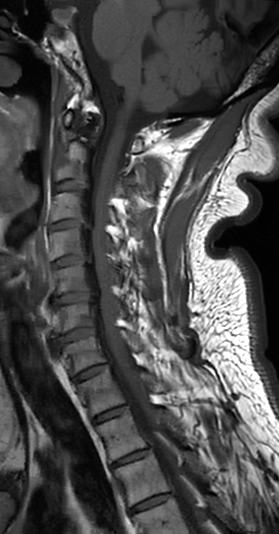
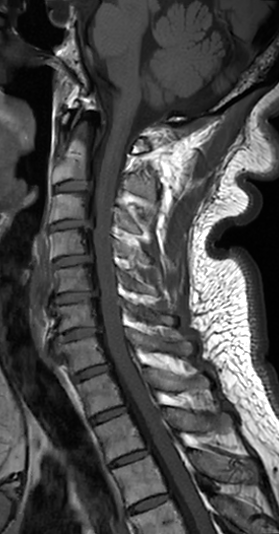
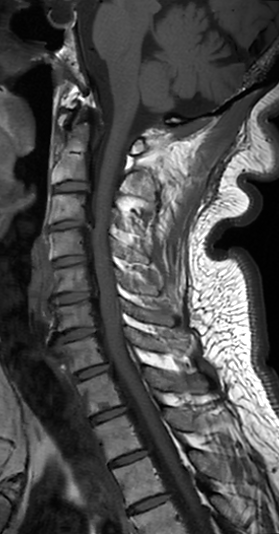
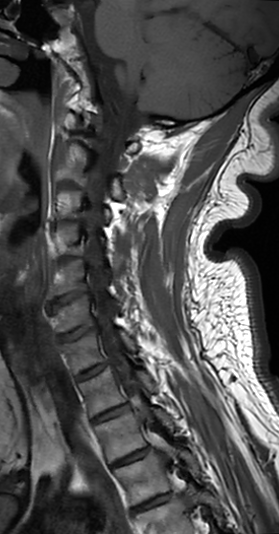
Images 1 to 4: sagittal T1 MRI.
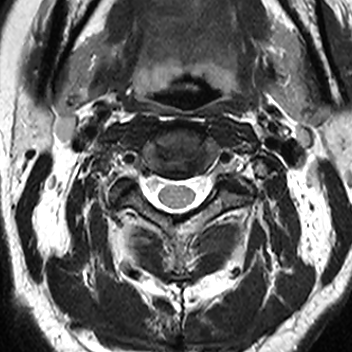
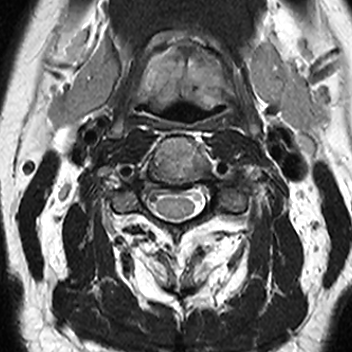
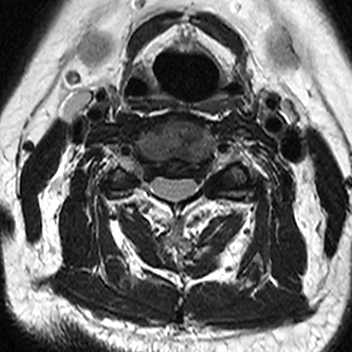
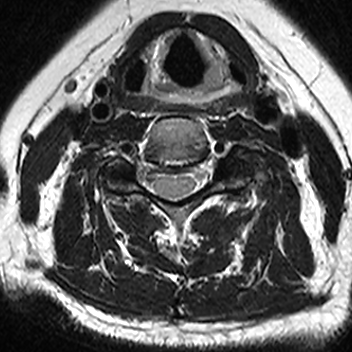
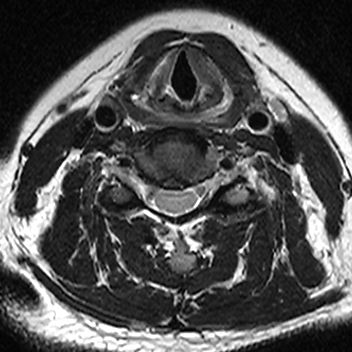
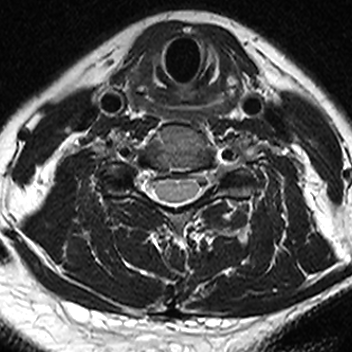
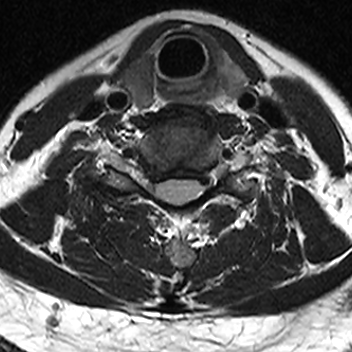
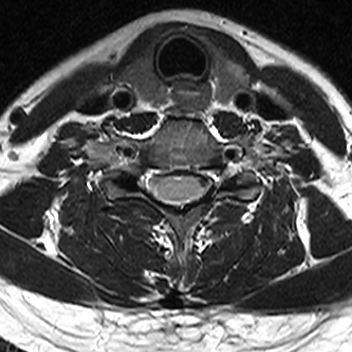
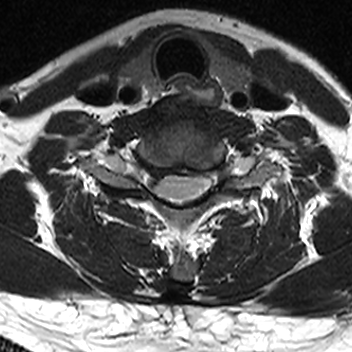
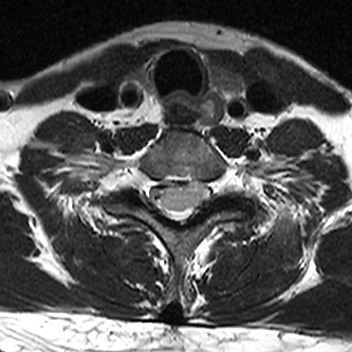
Images 5 to 14: T2-weighted MRI in the axial plane.
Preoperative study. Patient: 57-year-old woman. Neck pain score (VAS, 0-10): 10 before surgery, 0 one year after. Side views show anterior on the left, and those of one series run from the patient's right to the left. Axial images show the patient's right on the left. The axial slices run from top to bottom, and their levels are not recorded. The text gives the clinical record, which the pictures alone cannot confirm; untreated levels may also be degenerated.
Diagnosis: cervical spondylosis. Surgery treated C5-C6 and C6-C7. Treatment: anterior cervical discectomy and fusion, C5-C6 and C6-C7.